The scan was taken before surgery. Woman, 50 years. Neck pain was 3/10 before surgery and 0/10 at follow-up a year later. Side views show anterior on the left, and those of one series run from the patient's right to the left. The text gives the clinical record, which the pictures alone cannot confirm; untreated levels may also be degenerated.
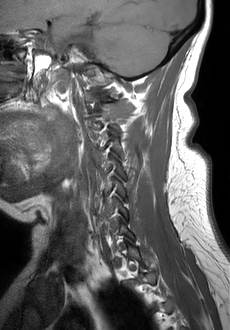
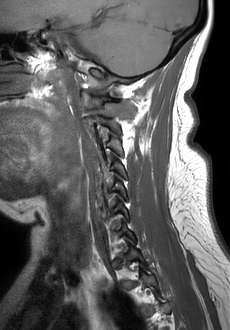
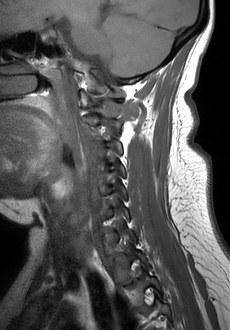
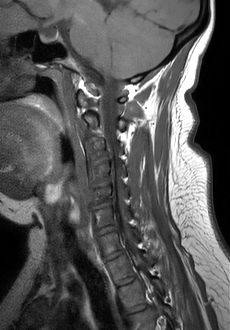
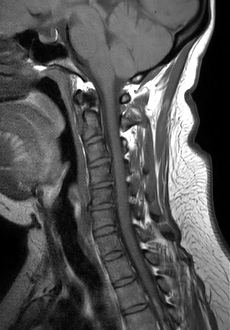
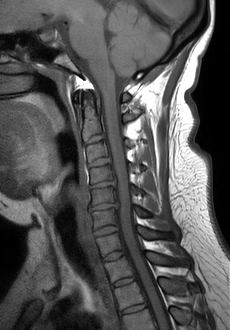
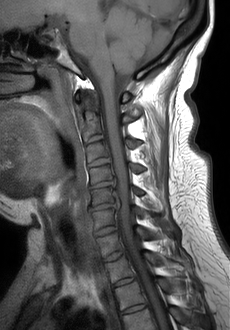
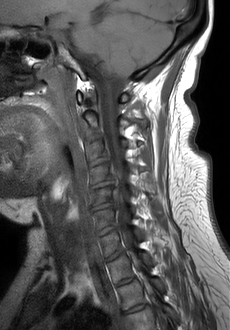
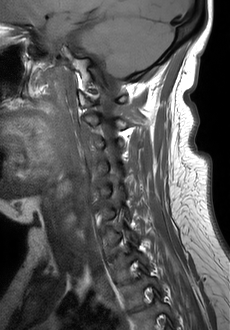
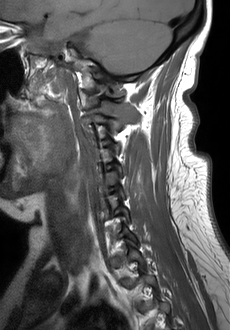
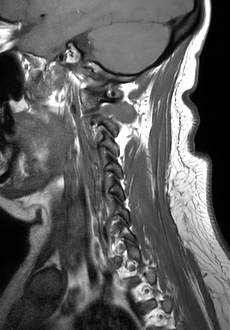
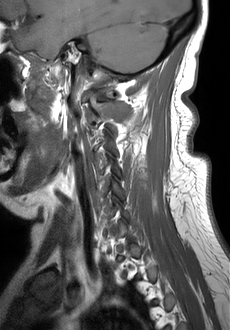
Images 1 to 12: T1-weighted MRI in the sagittal plane.
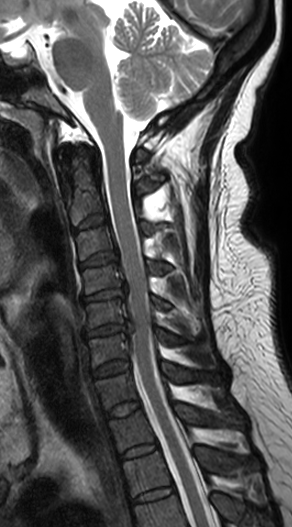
Image 13: T2-weighted MRI in the sagittal plane.
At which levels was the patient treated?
C4-5 and C5-6.
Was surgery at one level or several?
Two levels.
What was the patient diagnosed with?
Spondylosis of the cervical spine.
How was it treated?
Treatment: anterior cervical discectomy and fusion, C4-5 and C5-6.